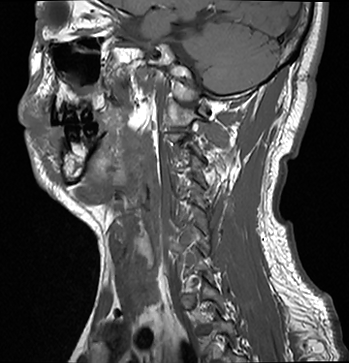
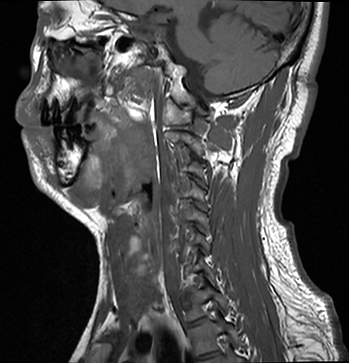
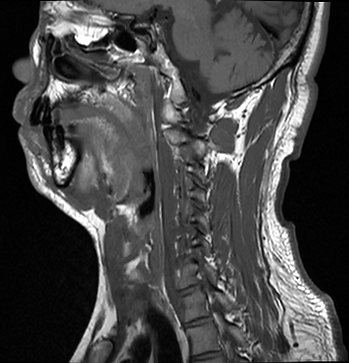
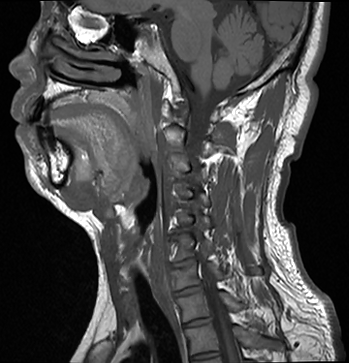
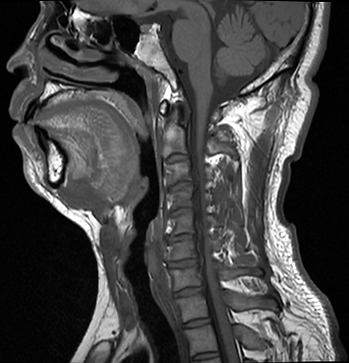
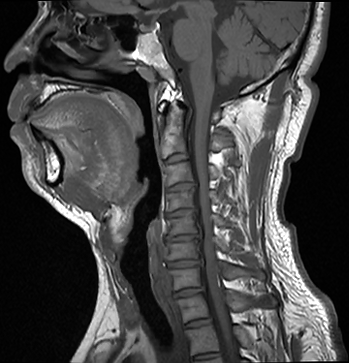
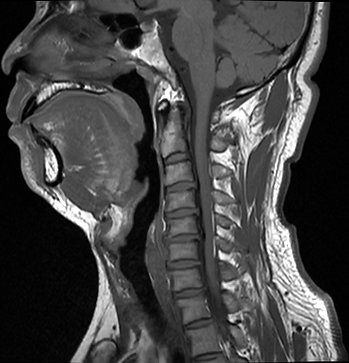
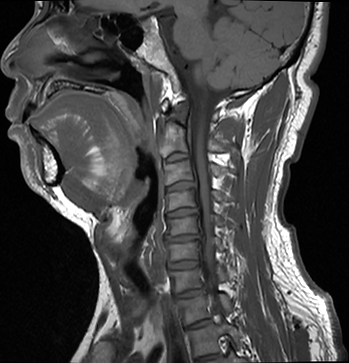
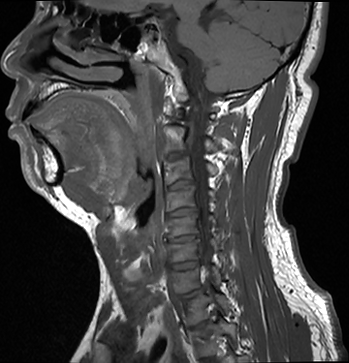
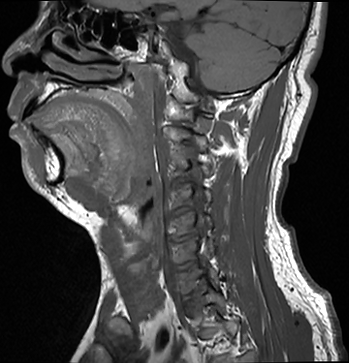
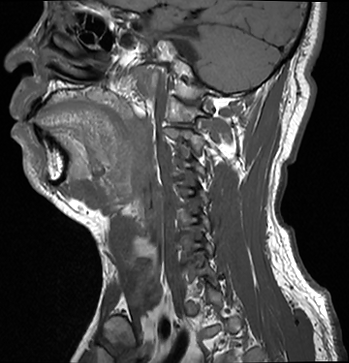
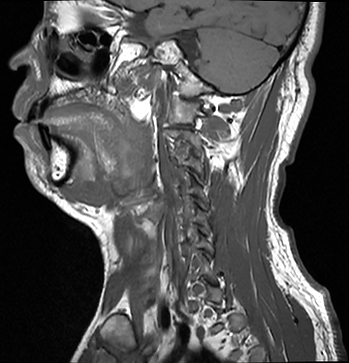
Images 1 to 12: sagittal T1-weighted MRI.
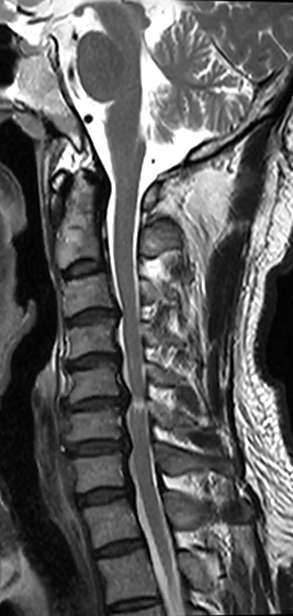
Image 13: sagittal T2 MRI.
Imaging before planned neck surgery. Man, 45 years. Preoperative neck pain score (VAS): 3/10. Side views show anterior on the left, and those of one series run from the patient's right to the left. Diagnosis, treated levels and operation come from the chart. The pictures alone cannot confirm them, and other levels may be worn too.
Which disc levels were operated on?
C5-C6 and C6-C7.
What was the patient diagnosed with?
Symptomatic cervical spondylosis.
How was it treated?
Treatment: anterior cervical discectomy and fusion (ACDF), C5-C6 and C6-C7.